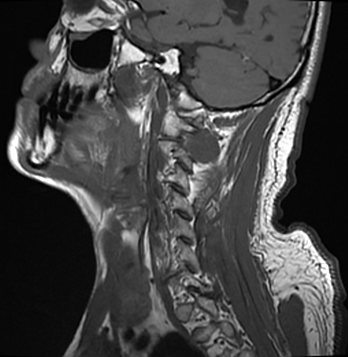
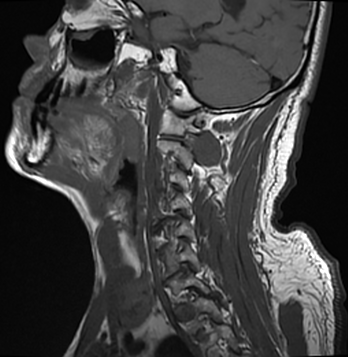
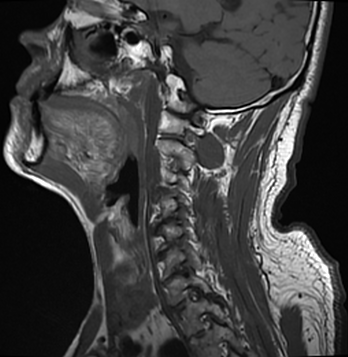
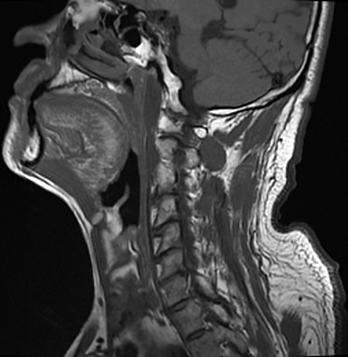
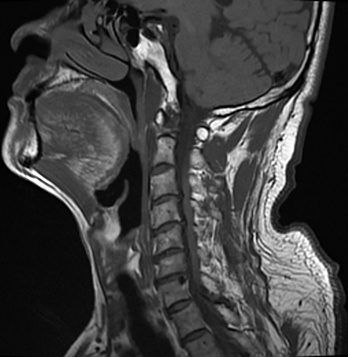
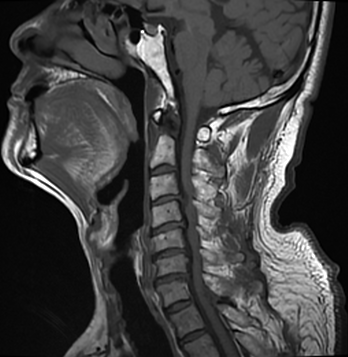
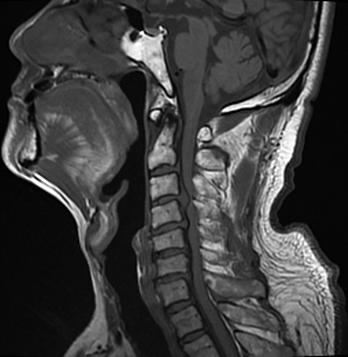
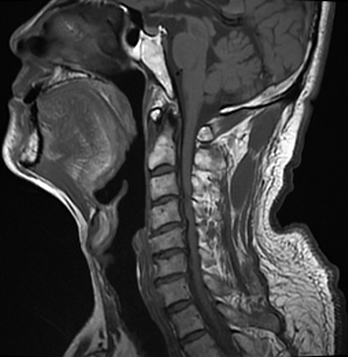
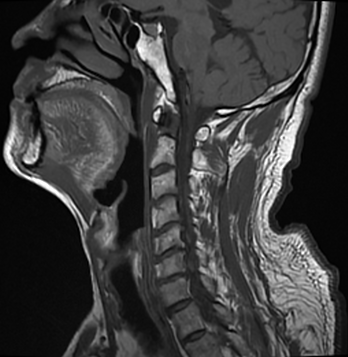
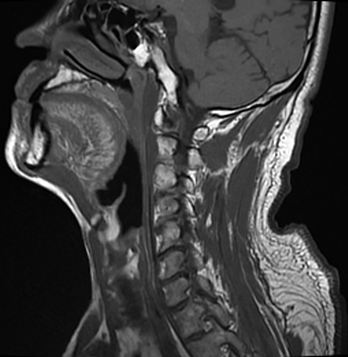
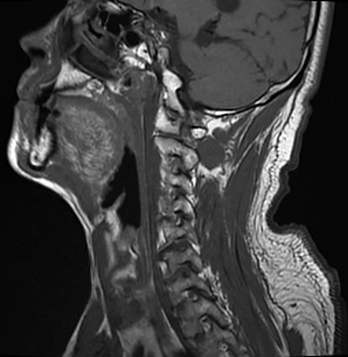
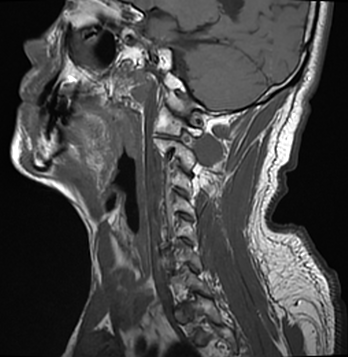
Images 1 to 12: T1-weighted MRI in the sagittal plane.
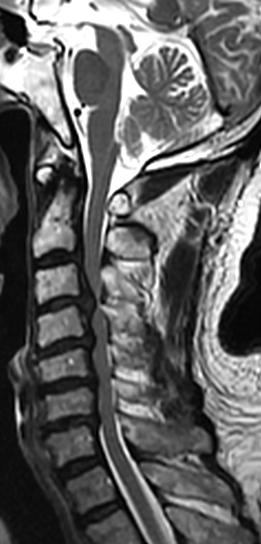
Image 13: T2-weighted MRI in the sagittal plane.
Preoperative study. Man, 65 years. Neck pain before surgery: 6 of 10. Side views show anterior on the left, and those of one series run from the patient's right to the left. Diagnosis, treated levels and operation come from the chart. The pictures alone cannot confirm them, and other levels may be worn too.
Clinical diagnosis: mixed cervical spondylotic myelopathy and radiculopathy. Surgery treated C4-5, C5-6 and C6-7. Surgery was anterior cervical corpectomy and fusion (ACCF) at C4-5, C5-6 and C6-7.